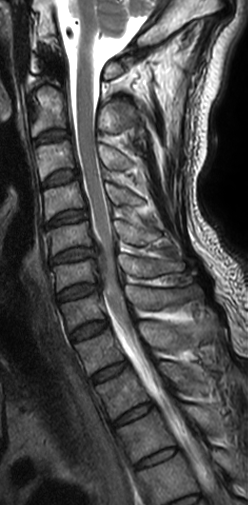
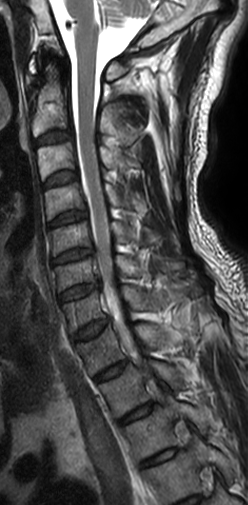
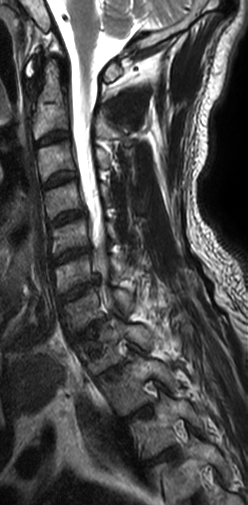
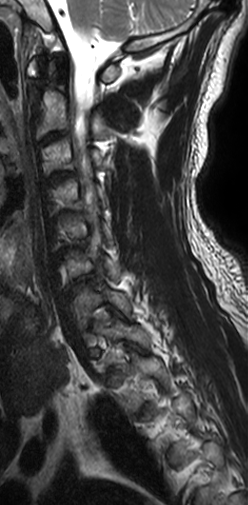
Images 1 to 4: sagittal T2 MRI.
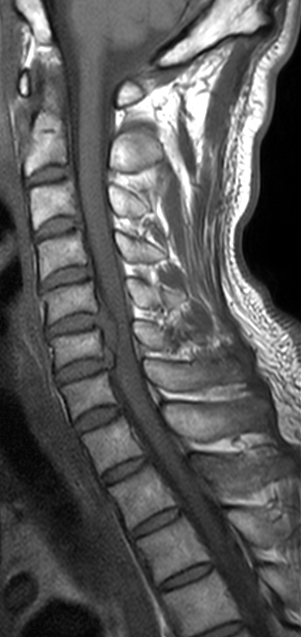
Image 5: sagittal T1-weighted MRI.
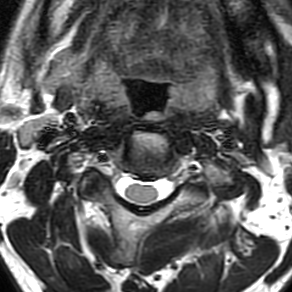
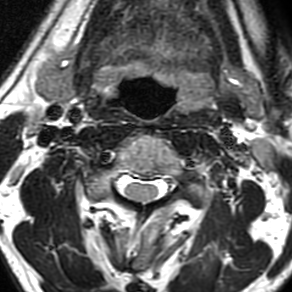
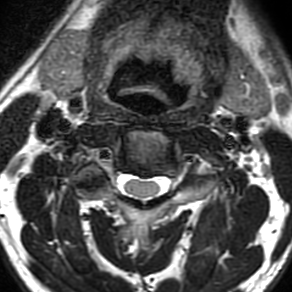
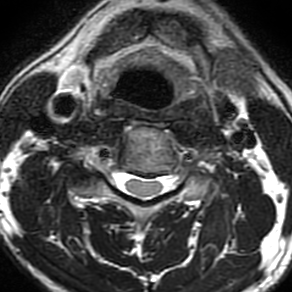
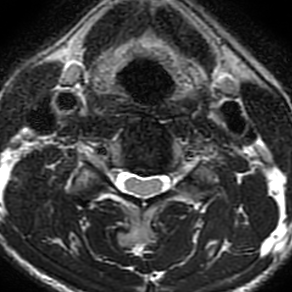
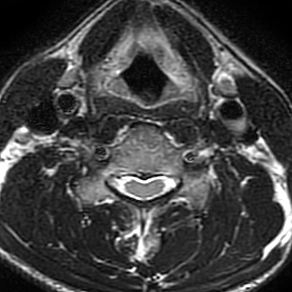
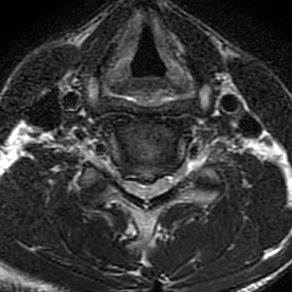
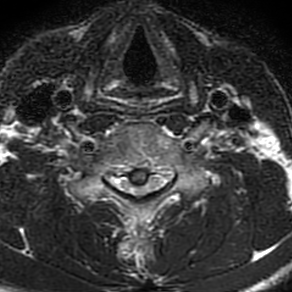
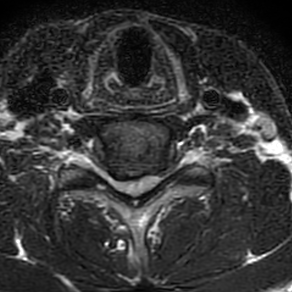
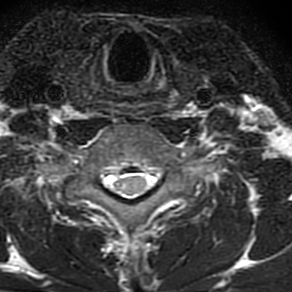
Images 6 to 15: axial T2-weighted MRI.
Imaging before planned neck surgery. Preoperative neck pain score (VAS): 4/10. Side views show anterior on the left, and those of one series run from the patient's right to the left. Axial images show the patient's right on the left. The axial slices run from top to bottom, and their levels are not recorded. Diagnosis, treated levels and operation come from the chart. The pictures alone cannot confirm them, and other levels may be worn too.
Diagnosis: cervical spondylosis. The levels chosen for surgery are C5-C6 and C6-C7.